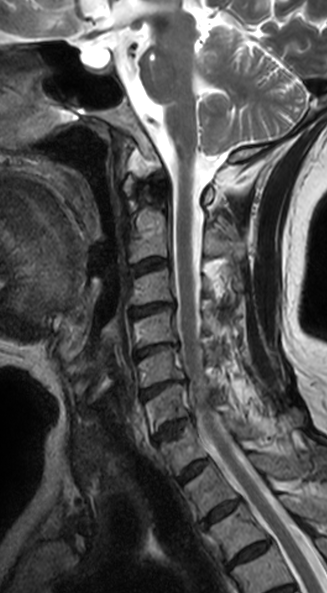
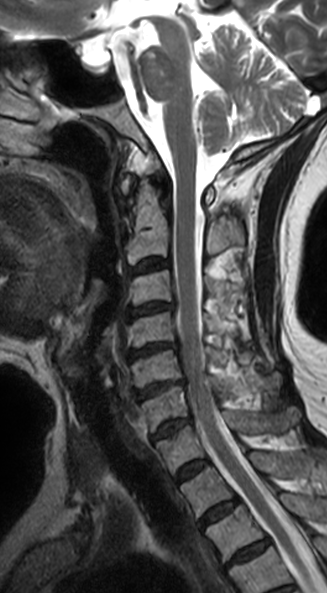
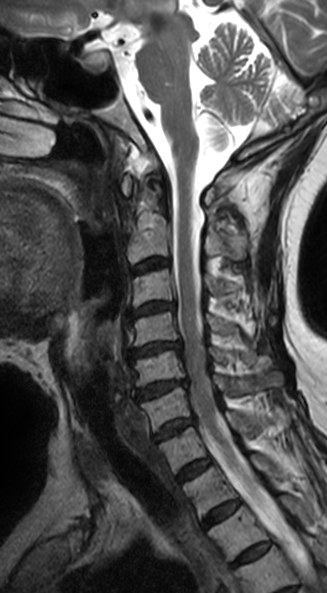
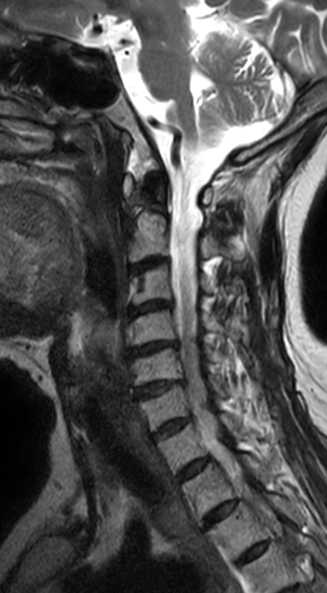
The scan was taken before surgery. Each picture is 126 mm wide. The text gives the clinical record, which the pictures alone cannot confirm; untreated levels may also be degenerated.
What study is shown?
Cervical spine, sagittal T2-weighted MRI.
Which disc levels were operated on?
C5-6.
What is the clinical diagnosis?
Symptomatic cervical spondylosis.
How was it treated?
The patient went on to anterior cervical discectomy and fusion (ACDF) at C5-6.